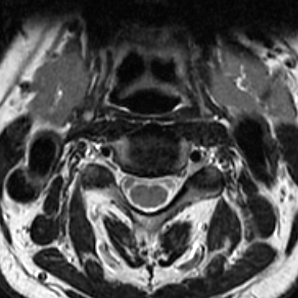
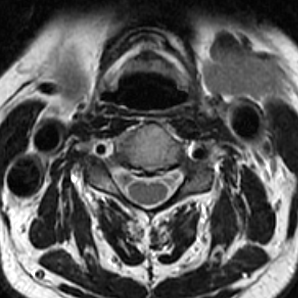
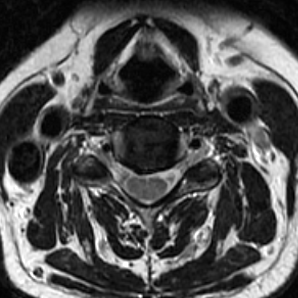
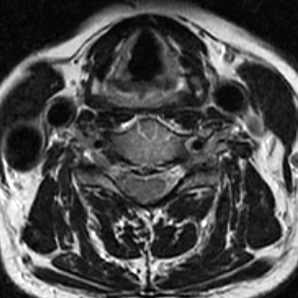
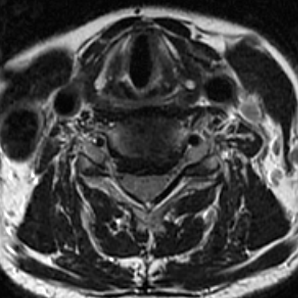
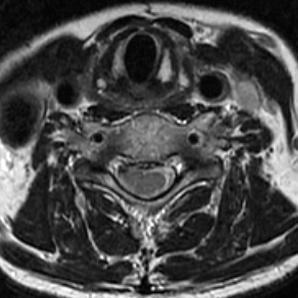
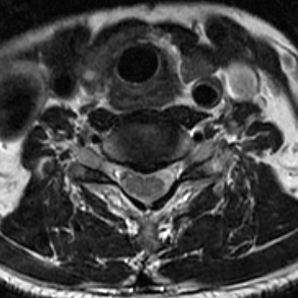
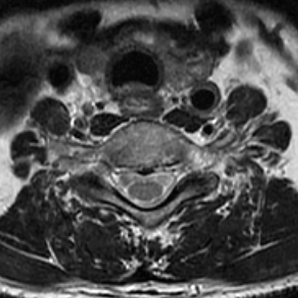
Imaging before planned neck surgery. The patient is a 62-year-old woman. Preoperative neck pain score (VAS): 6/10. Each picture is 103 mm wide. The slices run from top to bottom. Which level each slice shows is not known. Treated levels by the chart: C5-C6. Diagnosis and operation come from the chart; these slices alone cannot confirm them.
Study: T2-weighted MRI in the axial plane of the cervical spine.
Diagnosis: spondylosis of the cervical spine. Treatment: ACDF.